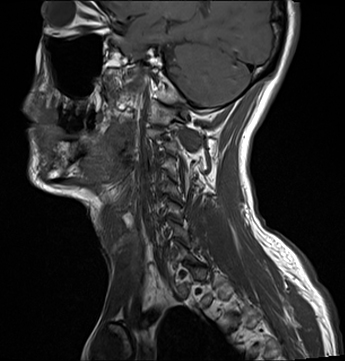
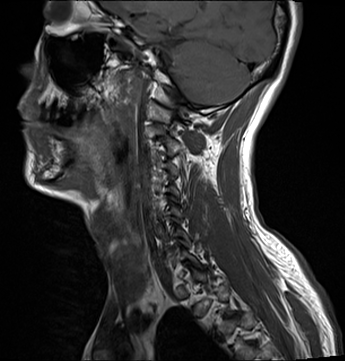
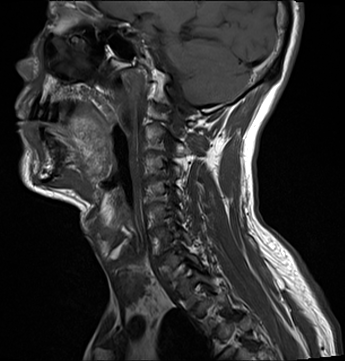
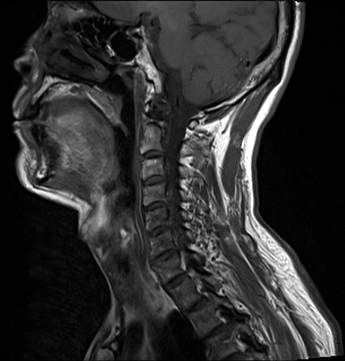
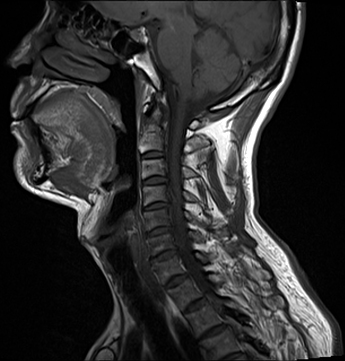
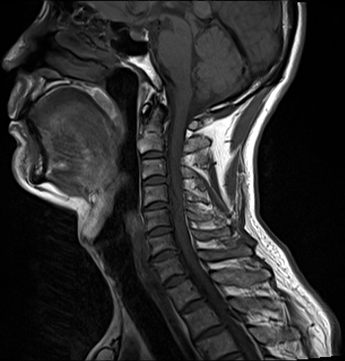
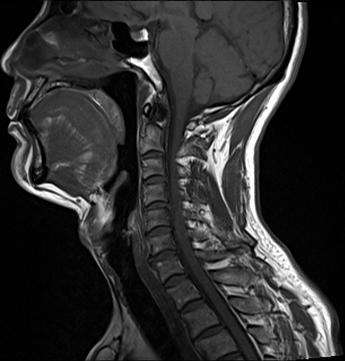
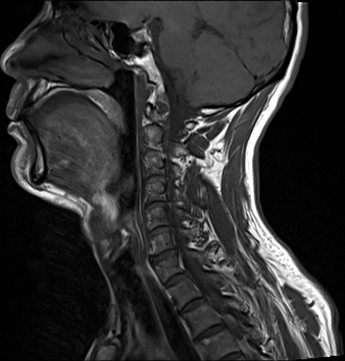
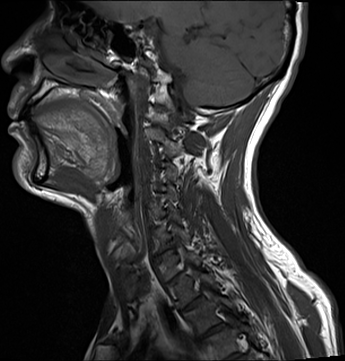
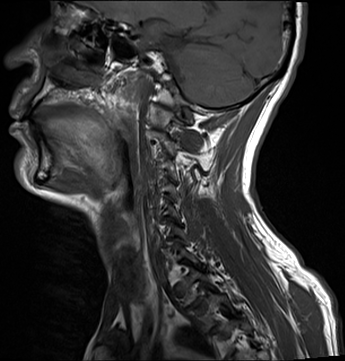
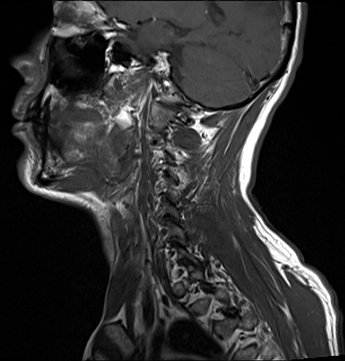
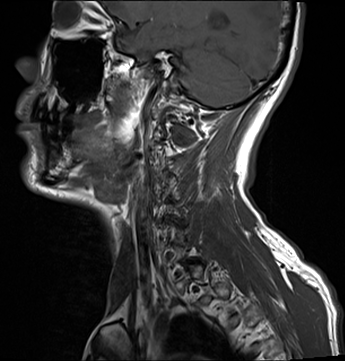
Images 1 to 12: sagittal T1-weighted MRI.
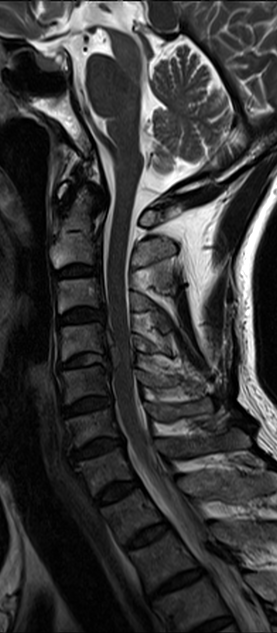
Image 13: sagittal T2-weighted MRI.
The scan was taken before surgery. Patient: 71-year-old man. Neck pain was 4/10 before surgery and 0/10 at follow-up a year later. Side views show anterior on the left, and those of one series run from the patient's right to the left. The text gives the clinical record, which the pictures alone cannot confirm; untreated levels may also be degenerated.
- Diagnosis: cervical spondylosis.
- The treated levels are C3-4 and C4-5.